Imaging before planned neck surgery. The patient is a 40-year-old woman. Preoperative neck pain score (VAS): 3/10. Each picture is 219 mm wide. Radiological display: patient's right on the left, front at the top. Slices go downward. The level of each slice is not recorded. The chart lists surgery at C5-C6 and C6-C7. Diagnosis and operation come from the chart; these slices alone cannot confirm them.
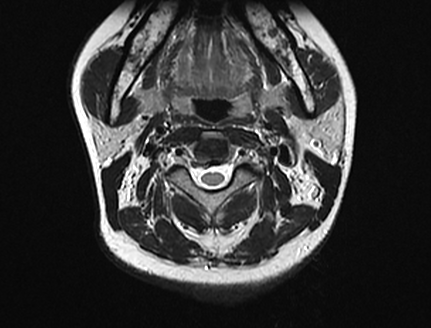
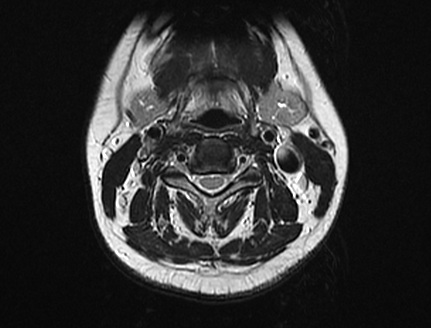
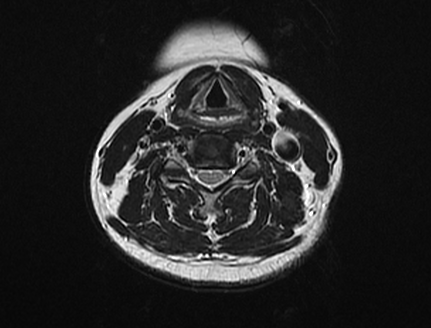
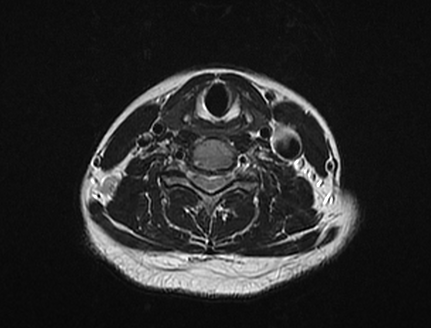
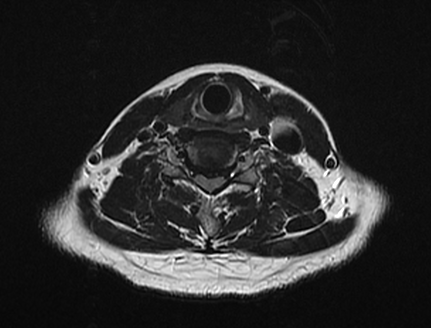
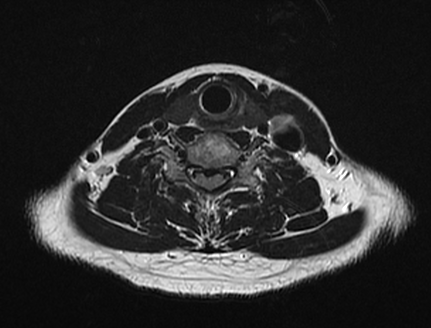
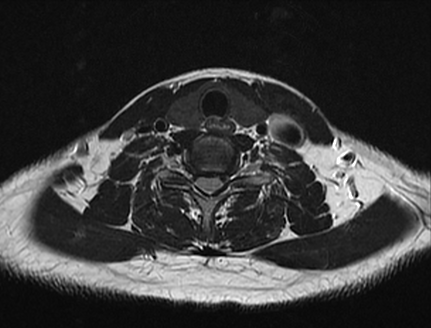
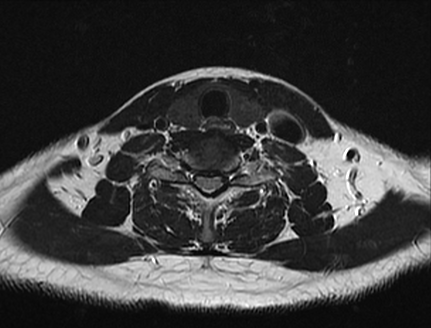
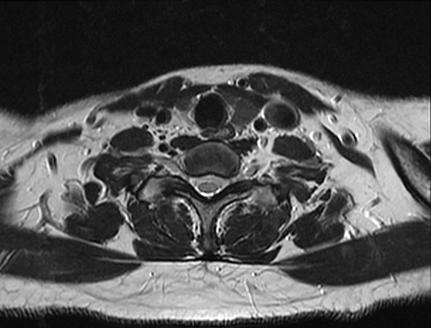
- Axial T2-weighted MRI of the cervical spine.
- Clinical diagnosis: symptomatic cervical spondylosis.
- The patient went on to anterior discectomy and fusion.